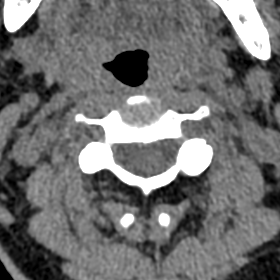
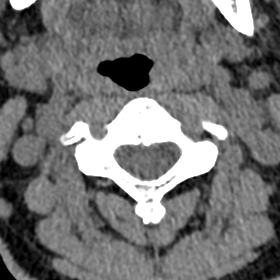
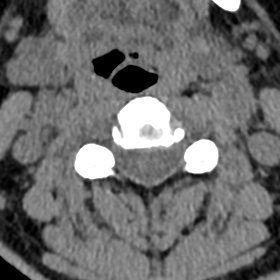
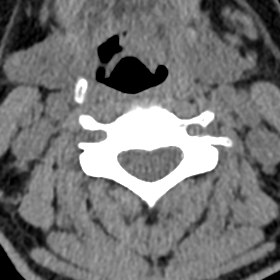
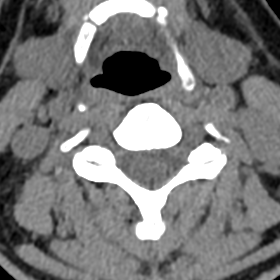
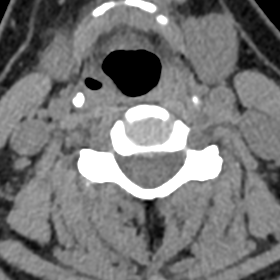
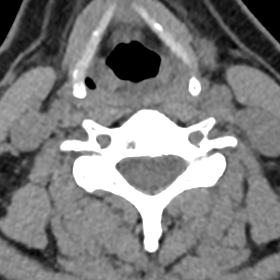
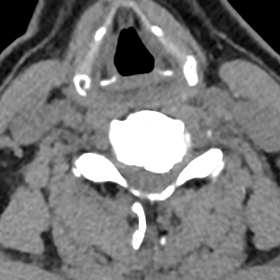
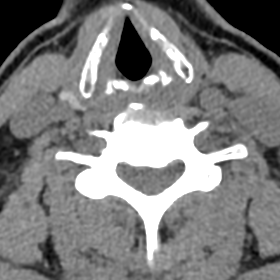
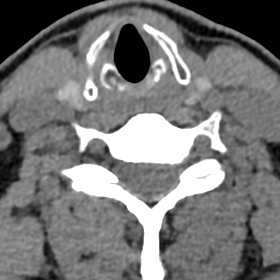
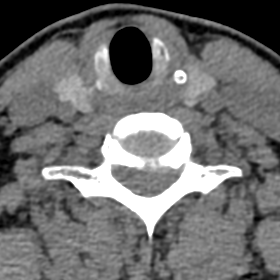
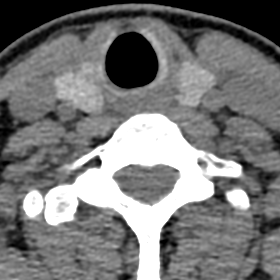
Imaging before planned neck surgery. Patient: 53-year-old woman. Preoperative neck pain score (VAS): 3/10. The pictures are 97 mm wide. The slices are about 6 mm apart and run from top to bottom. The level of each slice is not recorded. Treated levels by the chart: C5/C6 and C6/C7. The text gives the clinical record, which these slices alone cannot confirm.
- Cervical spine, transverse CT.
- Clinical diagnosis: cervical spondylosis.
- Treatment: ACDF.